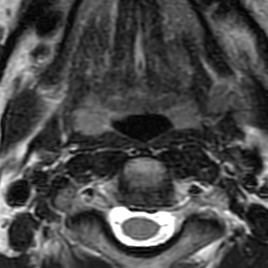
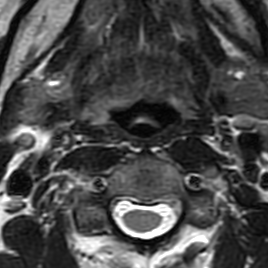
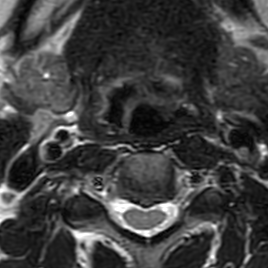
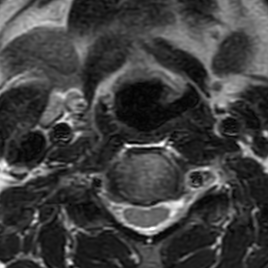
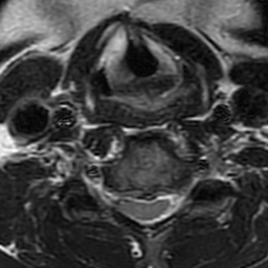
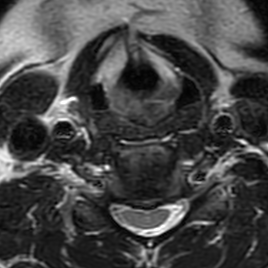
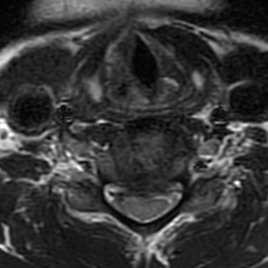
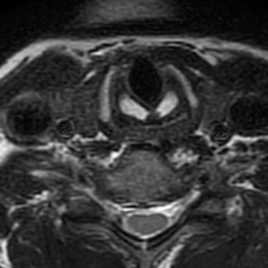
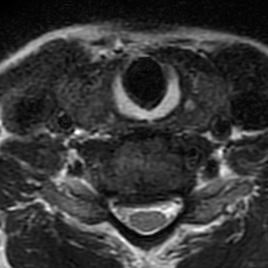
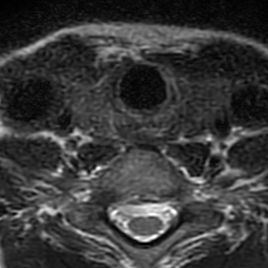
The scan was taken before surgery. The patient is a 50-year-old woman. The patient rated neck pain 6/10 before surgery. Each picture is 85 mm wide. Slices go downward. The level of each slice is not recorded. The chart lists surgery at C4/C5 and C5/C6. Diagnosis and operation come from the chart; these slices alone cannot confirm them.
Cervical spine, T2-weighted MRI in the axial plane. Diagnosis: symptomatic cervical spondylosis.